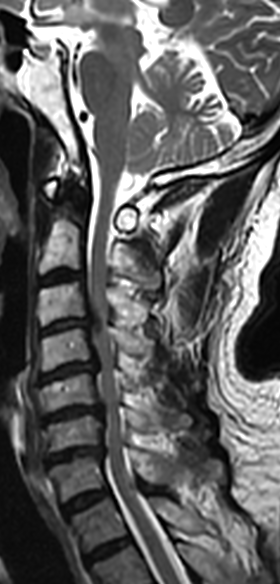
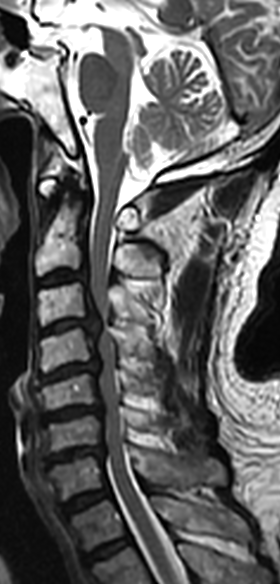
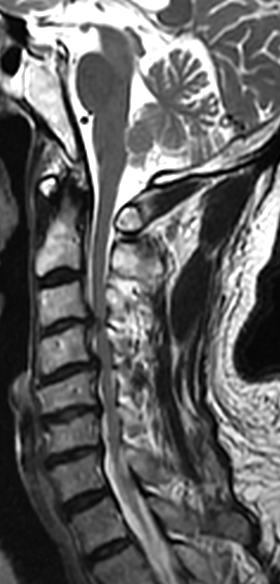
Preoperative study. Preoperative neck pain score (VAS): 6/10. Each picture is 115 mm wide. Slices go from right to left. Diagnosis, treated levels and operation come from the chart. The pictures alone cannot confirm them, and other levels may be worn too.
{"study": "sagittal T2-weighted MRI", "clinical_diagnosis": "cervical spondylosis with both myelopathy and radiculopathy", "levels": ["C4-5", "C5-6", "C6-7"], "operation": "ACCF"}